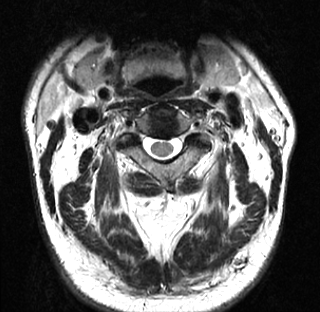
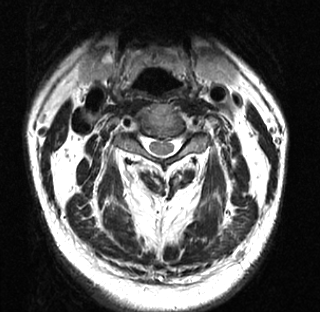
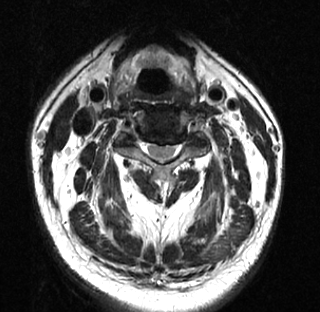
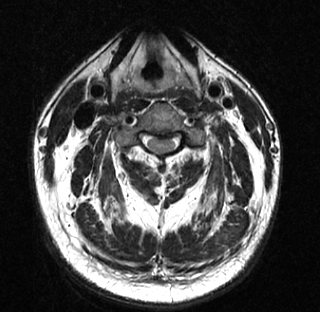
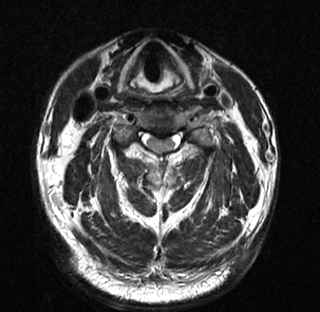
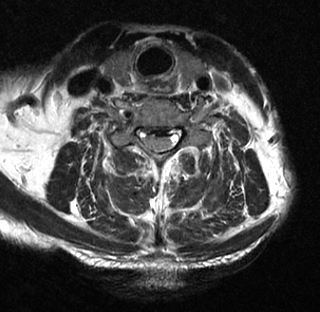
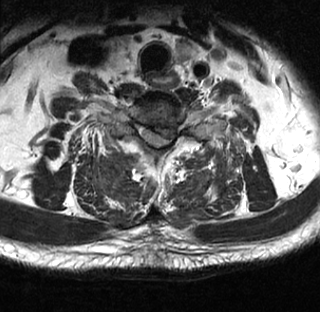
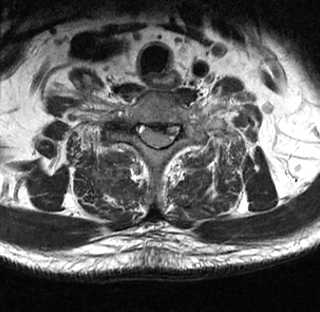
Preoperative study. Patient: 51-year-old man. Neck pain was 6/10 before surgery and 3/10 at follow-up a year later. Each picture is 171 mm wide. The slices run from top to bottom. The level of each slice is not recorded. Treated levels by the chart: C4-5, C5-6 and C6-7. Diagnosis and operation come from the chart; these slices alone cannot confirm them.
Study: Axial T2-weighted MRI of the cervical spine.
The clinical diagnosis was symptomatic cervical spondylosis. The patient went on to anterior cervical corpectomy and fusion (ACCF).